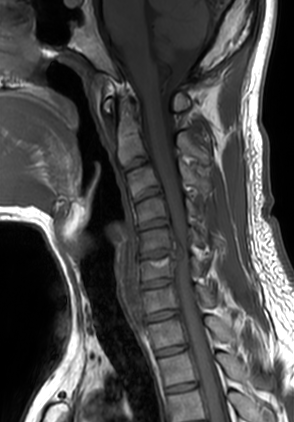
Image 1: sagittal T1-weighted MRI.
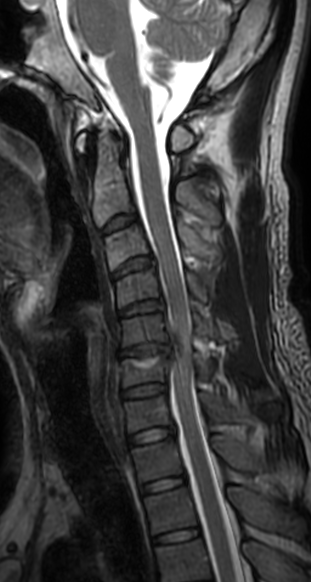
Image 2: sagittal T2-weighted MRI.
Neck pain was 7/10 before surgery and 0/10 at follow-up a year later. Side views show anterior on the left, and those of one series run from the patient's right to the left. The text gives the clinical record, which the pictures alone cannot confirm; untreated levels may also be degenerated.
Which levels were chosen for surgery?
C5/C6.
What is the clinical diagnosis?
Cervical spondylosis with both myelopathy and radiculopathy.
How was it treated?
Treatment: anterior cervical discectomy and fusion, C5/C6.